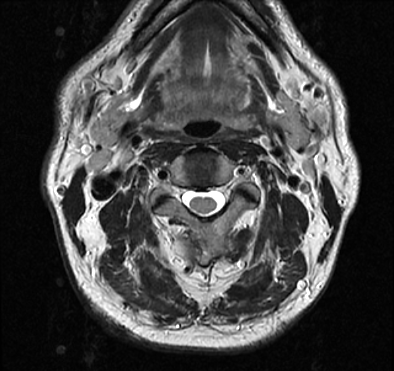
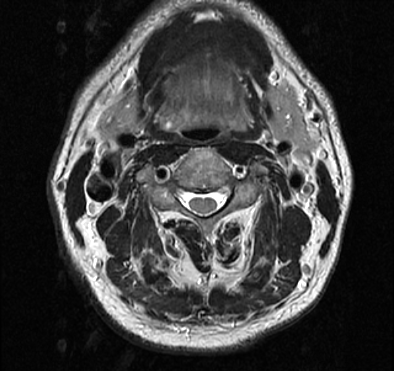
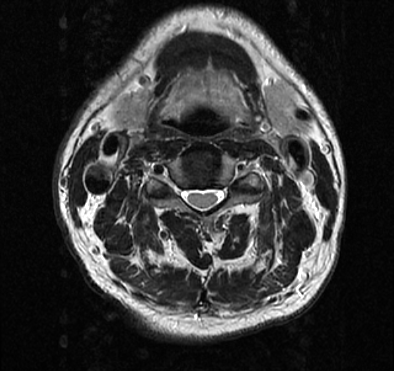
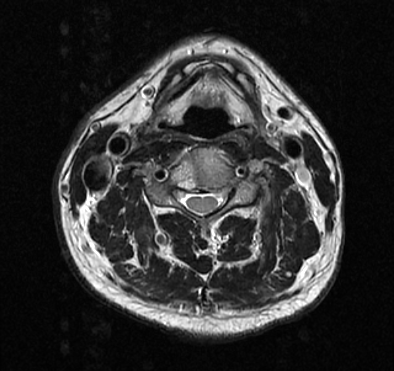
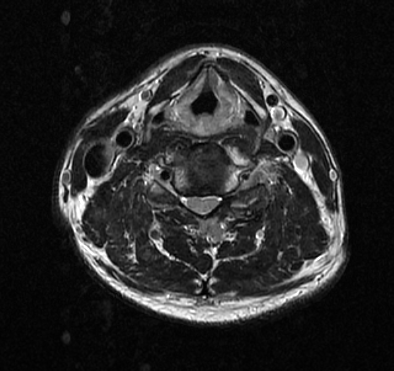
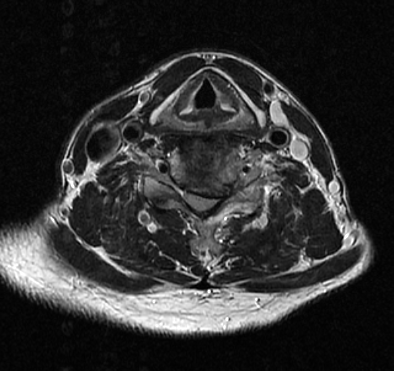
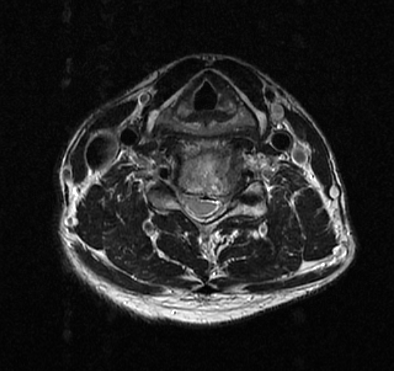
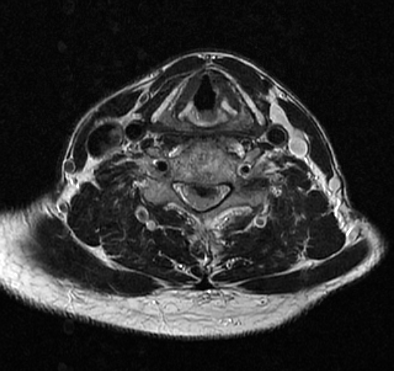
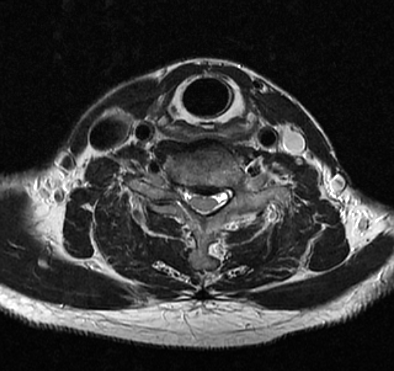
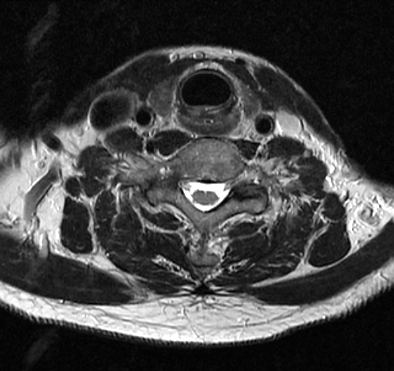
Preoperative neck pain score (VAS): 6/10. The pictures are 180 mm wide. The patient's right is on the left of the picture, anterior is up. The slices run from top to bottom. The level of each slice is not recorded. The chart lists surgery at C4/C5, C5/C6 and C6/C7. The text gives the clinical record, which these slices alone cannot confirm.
This is a transverse T2 MRI of the neck. Diagnosis: spondylosis of the cervical spine. Surgery was combined ACDF and ACCF.